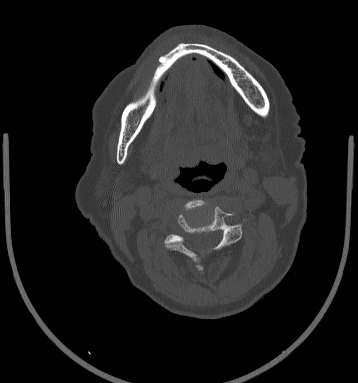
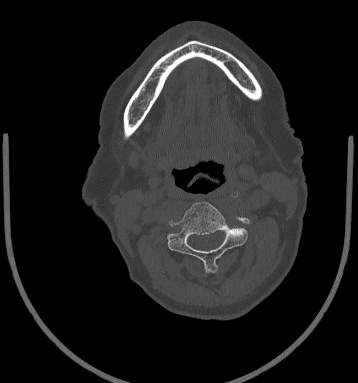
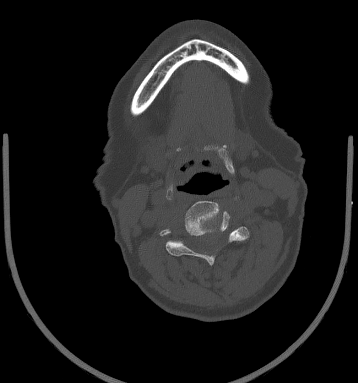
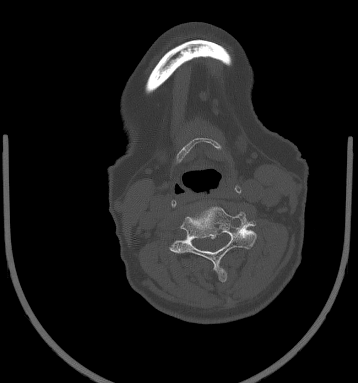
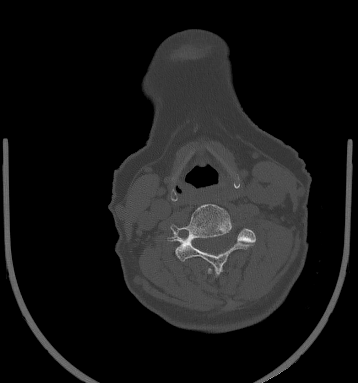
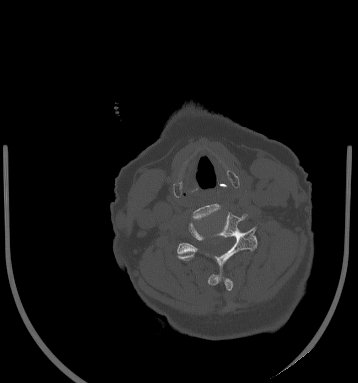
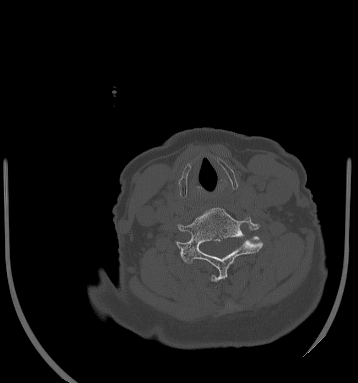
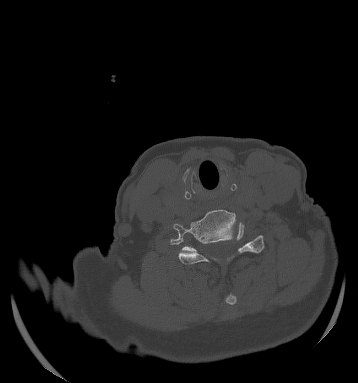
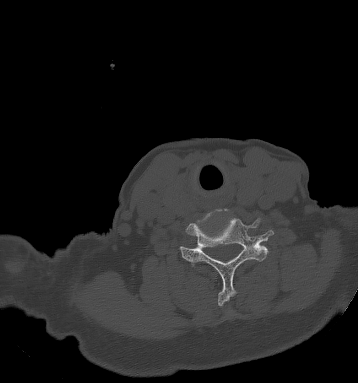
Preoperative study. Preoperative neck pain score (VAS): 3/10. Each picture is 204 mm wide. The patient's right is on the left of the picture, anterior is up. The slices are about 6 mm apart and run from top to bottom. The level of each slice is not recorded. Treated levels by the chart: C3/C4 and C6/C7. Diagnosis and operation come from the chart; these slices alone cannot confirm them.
Cervical spine, axial CT. Diagnosis: cervical spondylosis. Surgery was anterior discectomy and fusion.